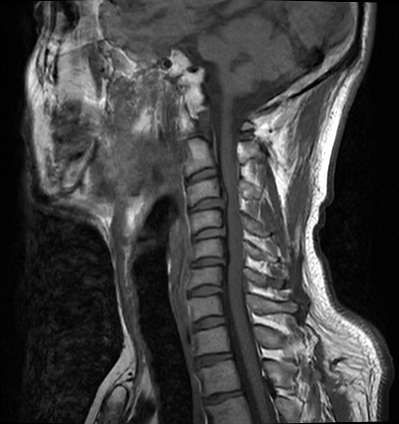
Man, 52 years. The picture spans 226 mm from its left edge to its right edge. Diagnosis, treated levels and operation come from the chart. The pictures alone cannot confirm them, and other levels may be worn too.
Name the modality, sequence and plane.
Cervical spine, sagittal T1-weighted MRI.
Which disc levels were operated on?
C5-6.
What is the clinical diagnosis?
Symptomatic cervical spondylosis.
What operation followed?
The patient went on to ACDF at C5-6.